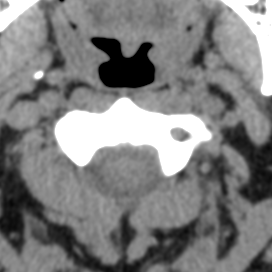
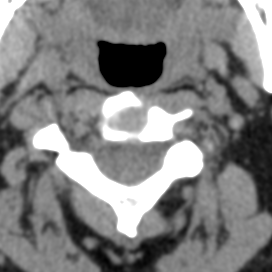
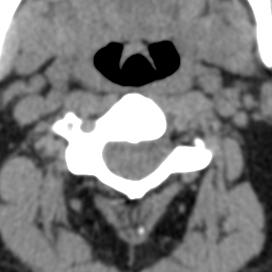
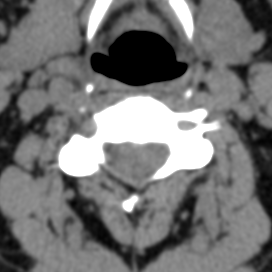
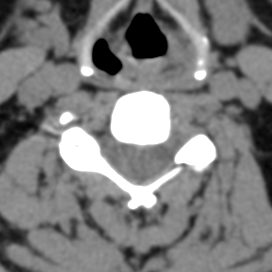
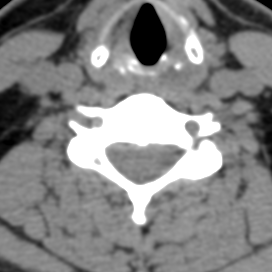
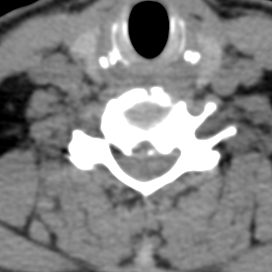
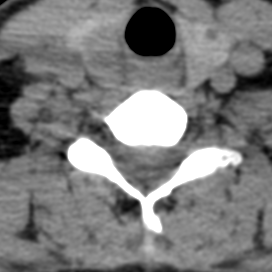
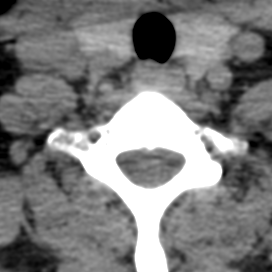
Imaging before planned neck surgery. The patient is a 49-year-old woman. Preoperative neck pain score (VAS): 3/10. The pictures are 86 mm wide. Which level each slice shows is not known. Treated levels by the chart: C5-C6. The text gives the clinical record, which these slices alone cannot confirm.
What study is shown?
Cervical spine, axial CT in a soft-tissue window.
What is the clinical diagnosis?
Spondylosis of the cervical spine.
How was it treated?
Surgery was anterior cervical discectomy and fusion.